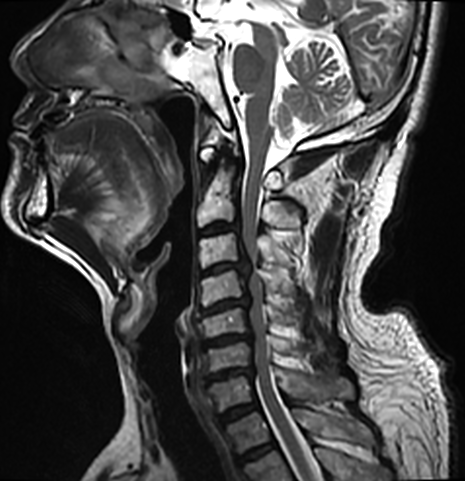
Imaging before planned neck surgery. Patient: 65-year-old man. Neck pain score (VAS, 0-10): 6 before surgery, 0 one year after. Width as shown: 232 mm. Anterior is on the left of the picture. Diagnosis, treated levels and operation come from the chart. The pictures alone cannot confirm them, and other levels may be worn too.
Study: Sagittal T2-weighted MRI of the cervical spine.
The clinical diagnosis was cervical spondylotic myeloradiculopathy. The levels chosen for surgery are C4-C5, C5-C6 and C6-C7.